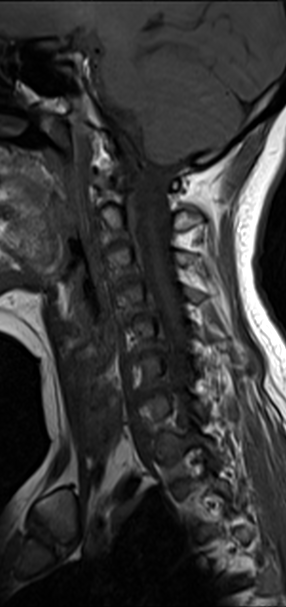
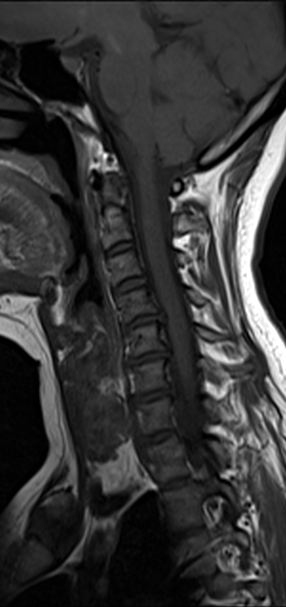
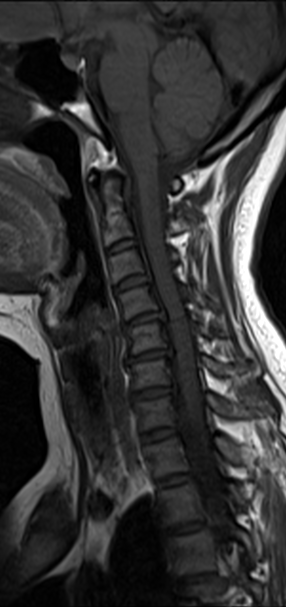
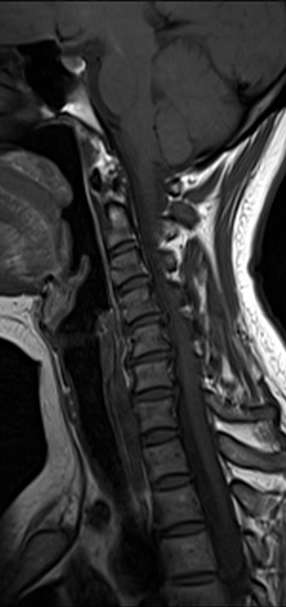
Images 1 to 4: sagittal T1-weighted MRI.
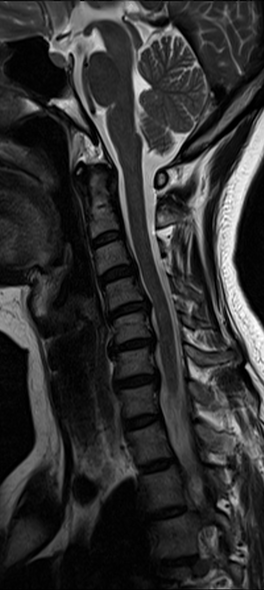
Image 5: T2-weighted MRI in the sagittal plane.
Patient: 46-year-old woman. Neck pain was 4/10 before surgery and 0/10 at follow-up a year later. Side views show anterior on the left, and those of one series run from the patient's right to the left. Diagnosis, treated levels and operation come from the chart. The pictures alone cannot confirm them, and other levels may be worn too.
Clinical diagnosis: spondylosis of the cervical spine. Two disc levels were treated: C4-C5 and C5-C6. Surgery was ACDF at C4-C5 and C5-C6.